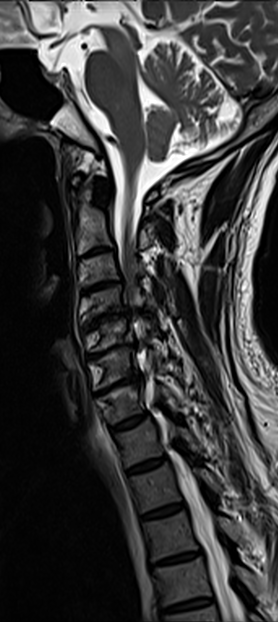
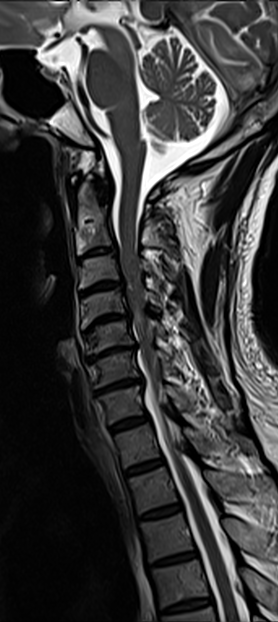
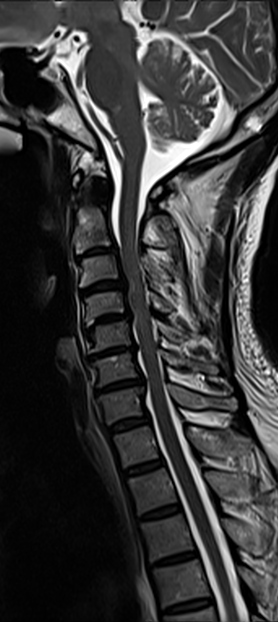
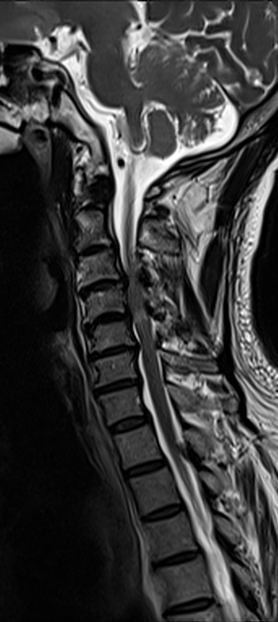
Images 1 to 4: sagittal T2-weighted MRI.
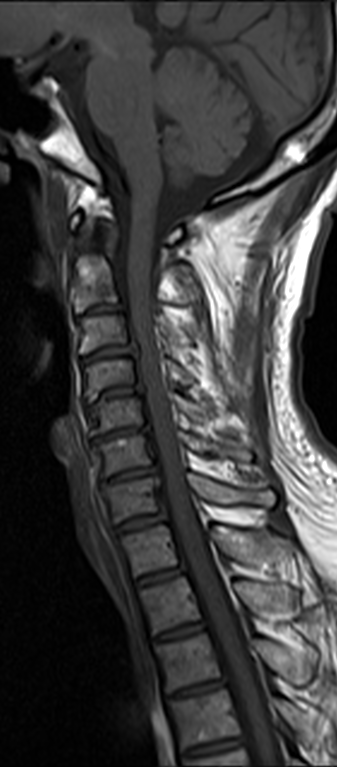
Image 5: T1-weighted MRI in the sagittal plane.
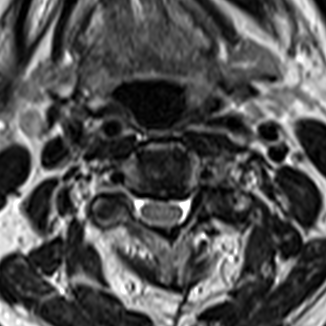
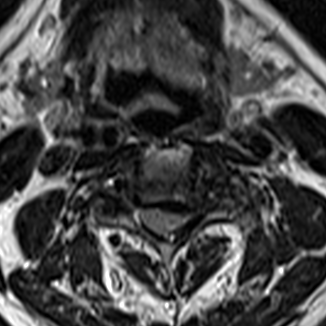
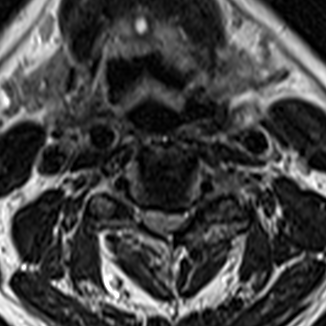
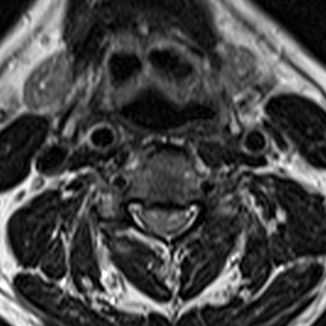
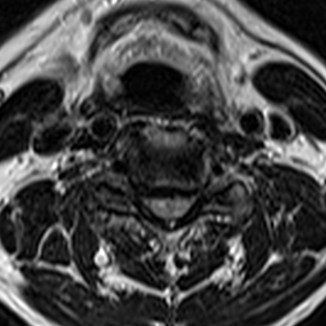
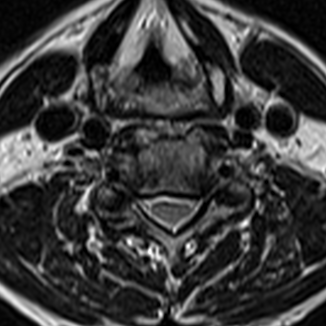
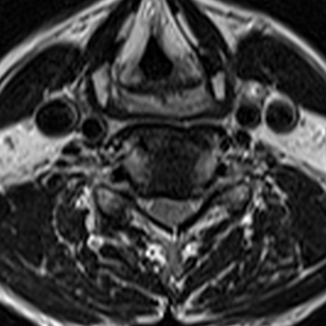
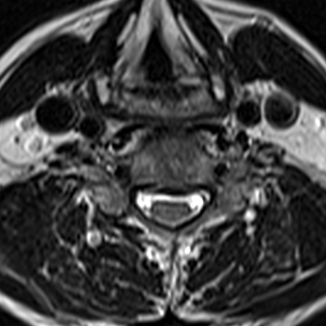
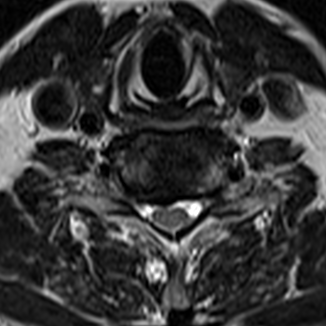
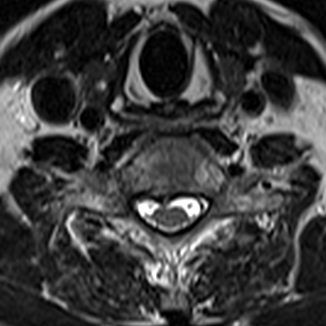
Images 6 to 15: axial T2-weighted MRI.
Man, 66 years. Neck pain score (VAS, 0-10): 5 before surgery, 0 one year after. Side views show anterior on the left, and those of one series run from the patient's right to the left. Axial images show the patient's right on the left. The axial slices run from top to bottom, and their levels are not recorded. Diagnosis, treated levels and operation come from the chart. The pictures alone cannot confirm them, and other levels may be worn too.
Clinical diagnosis: cervical spondylosis. Surgery treated C4/C5 and C5/C6.